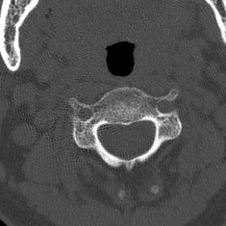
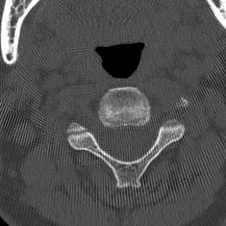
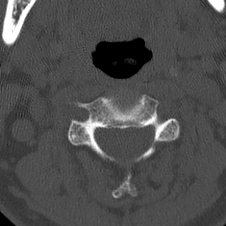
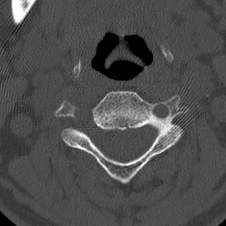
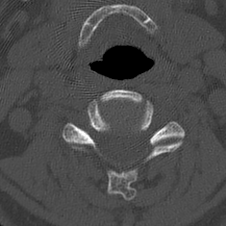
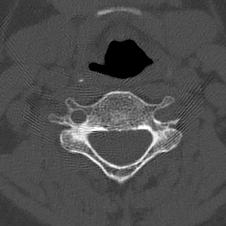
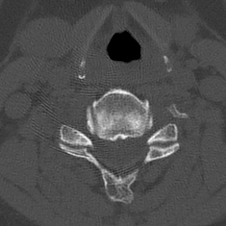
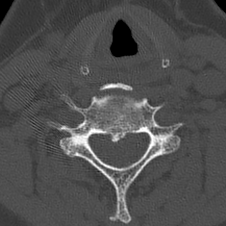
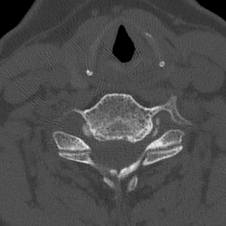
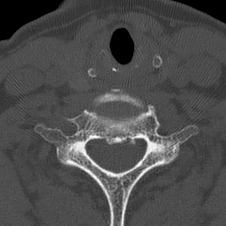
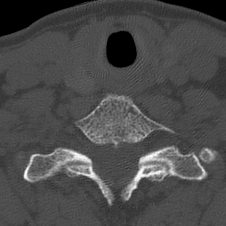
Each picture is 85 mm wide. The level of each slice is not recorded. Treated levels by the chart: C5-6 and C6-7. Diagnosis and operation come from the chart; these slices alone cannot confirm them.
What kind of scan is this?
Cervical spine, axial CT in a bone window.
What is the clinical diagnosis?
Spondylosis of the cervical spine.
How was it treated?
The patient went on to ACDF.